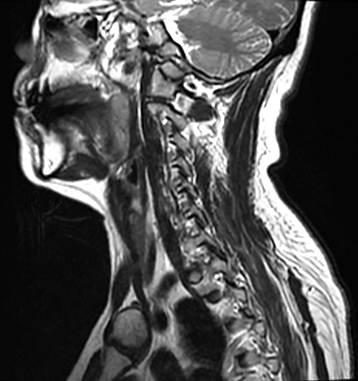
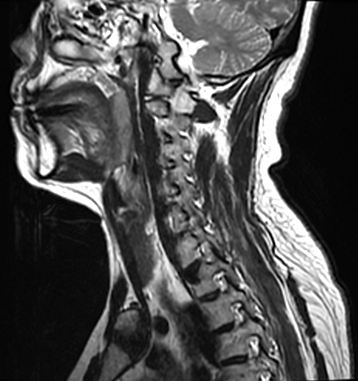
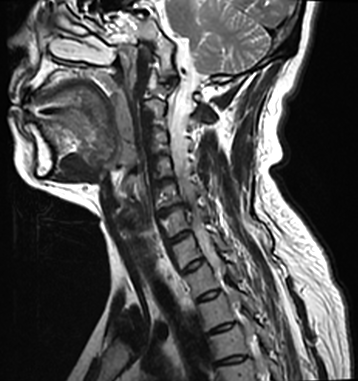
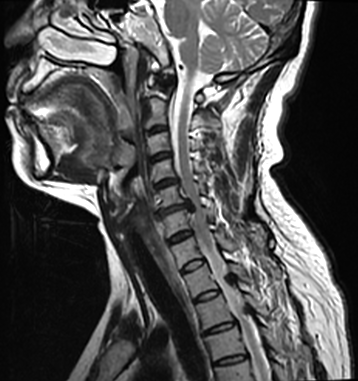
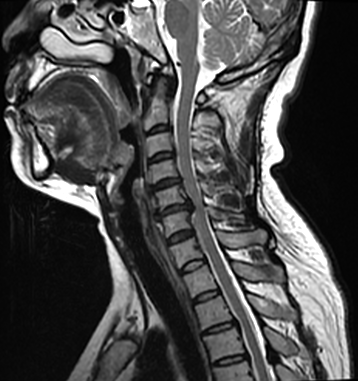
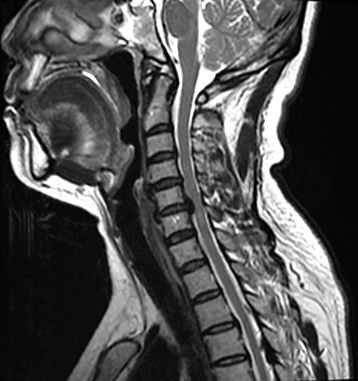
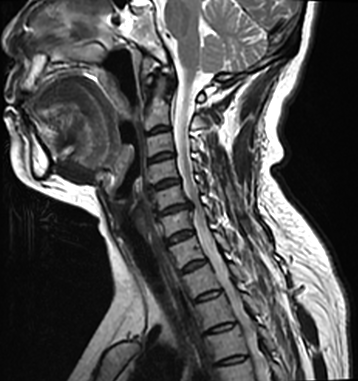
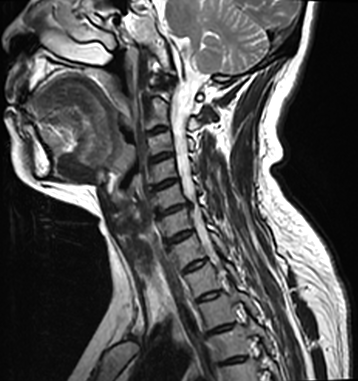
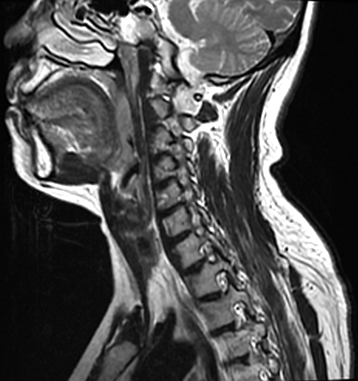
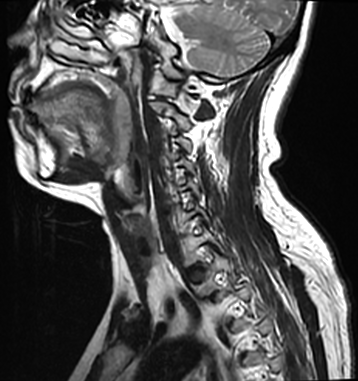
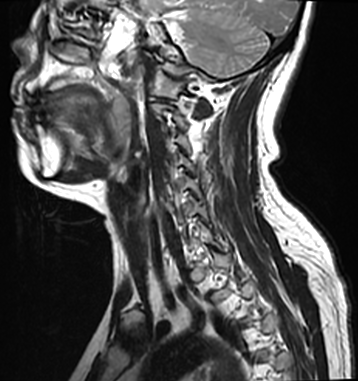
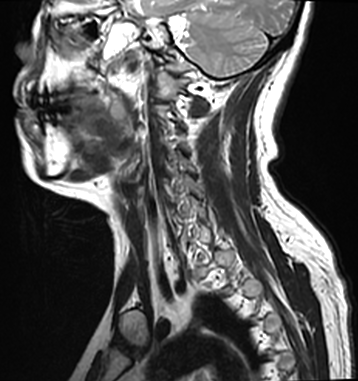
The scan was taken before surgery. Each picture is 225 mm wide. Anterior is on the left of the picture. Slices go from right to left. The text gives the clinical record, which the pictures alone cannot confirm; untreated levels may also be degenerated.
T2-weighted MRI in the sagittal plane of the cervical spine. Diagnosis: symptomatic cervical spondylosis. Surgery treated C5-6. The patient went on to ACDF at C5-6.